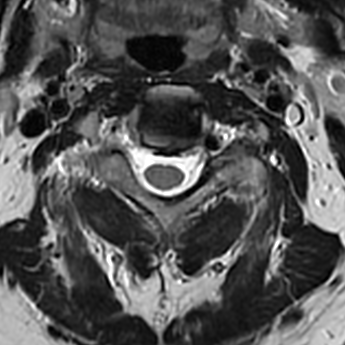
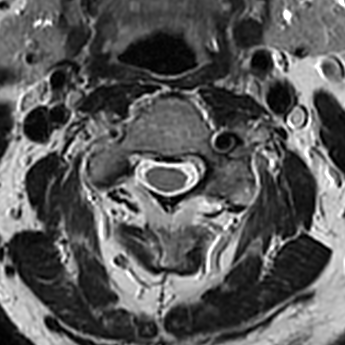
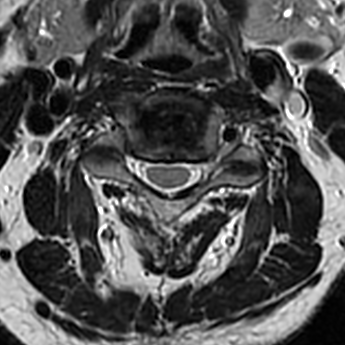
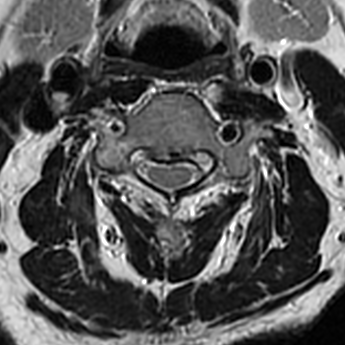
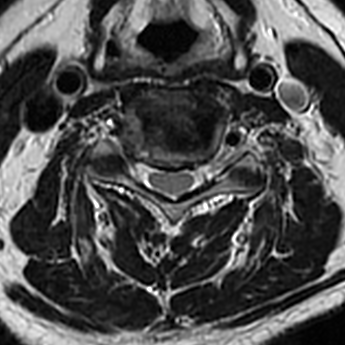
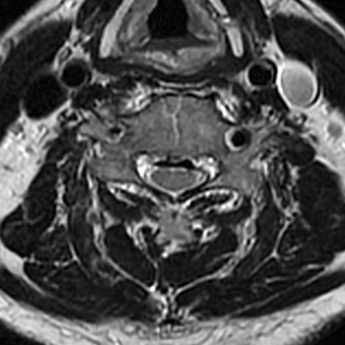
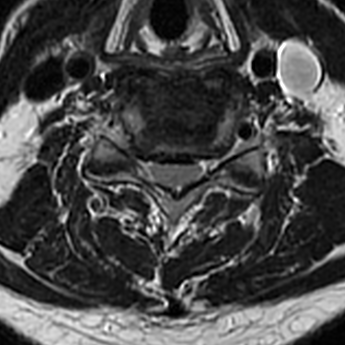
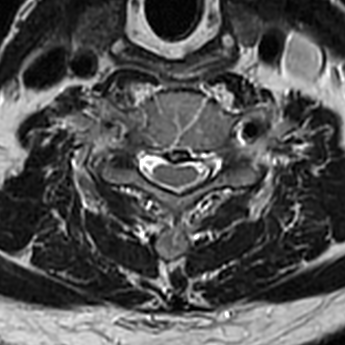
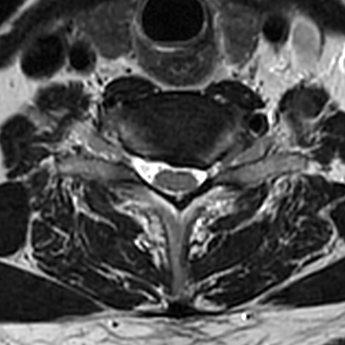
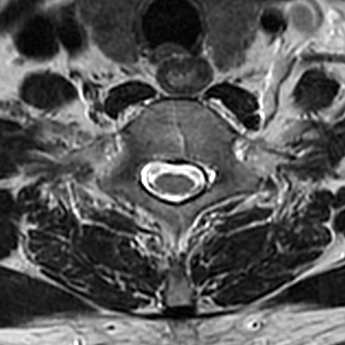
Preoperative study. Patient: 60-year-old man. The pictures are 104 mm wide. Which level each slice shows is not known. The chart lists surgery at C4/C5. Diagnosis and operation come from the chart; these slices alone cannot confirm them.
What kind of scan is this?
Axial T2-weighted MRI of the cervical spine.
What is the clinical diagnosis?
Cervical spondylosis.
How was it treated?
The patient went on to anterior cervical discectomy and fusion.